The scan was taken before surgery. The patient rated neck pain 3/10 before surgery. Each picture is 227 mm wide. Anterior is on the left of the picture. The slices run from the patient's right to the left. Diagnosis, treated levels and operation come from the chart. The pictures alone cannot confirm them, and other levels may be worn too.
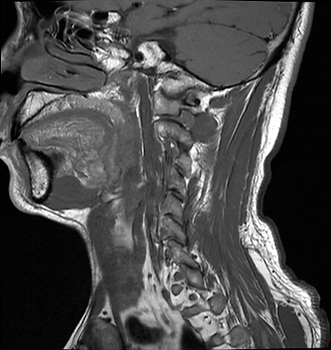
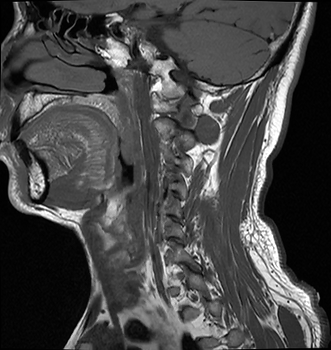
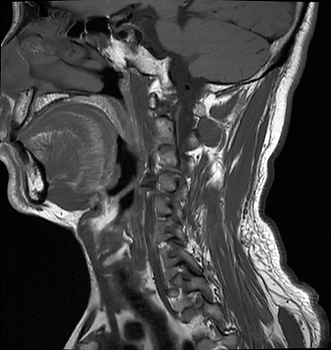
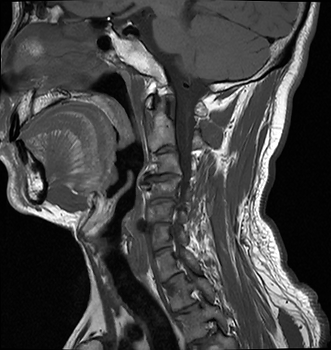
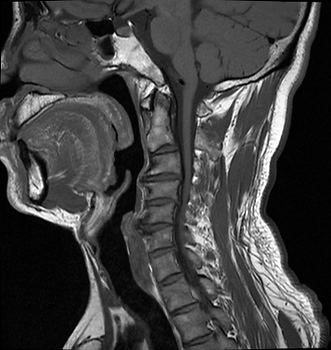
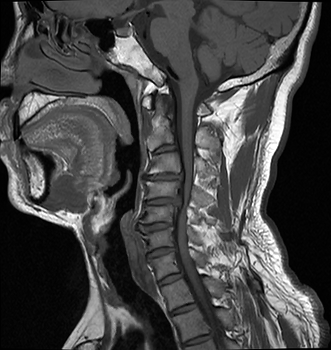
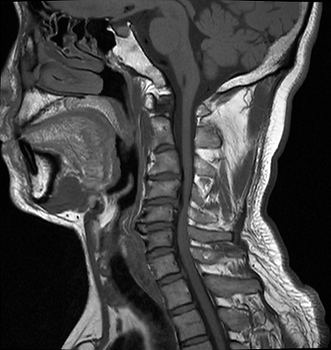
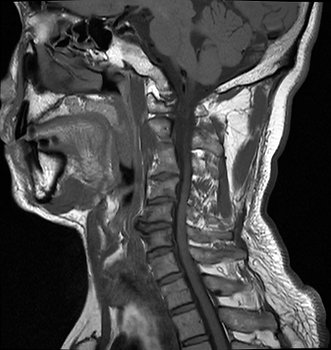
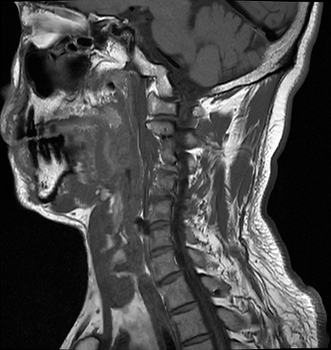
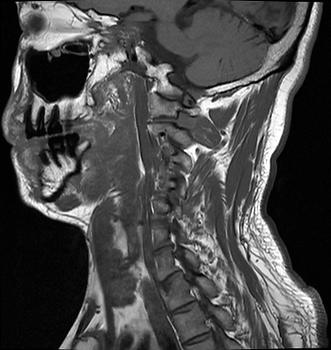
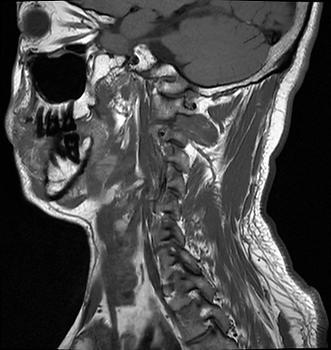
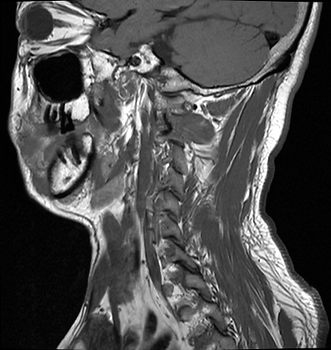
- Sagittal T1-weighted MRI of the cervical spine.
- The clinical diagnosis was symptomatic cervical spondylosis.
- One disc level was treated: C4-C5.
- The patient went on to anterior cervical discectomy and fusion (ACDF) at C4-C5.